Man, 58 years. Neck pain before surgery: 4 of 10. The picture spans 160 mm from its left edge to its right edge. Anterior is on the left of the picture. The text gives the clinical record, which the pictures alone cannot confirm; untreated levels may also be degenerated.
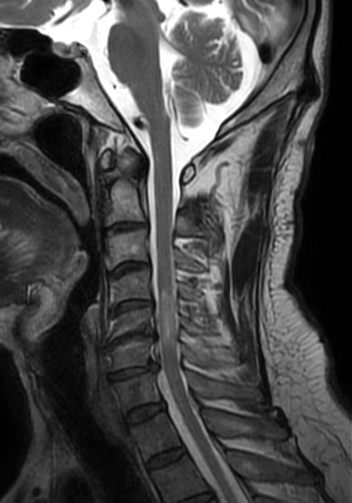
- Sagittal T2-weighted MRI of the cervical spine.
- The patient has spondylosis of the cervical spine.
- The treated levels are C4-5, C5-6 and C6-7.
- Treatment: anterior cervical discectomy and fusion (ACDF), C4-5, C5-6 and C6-7.